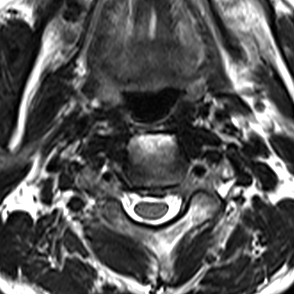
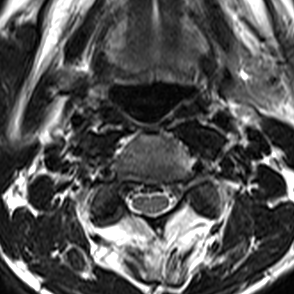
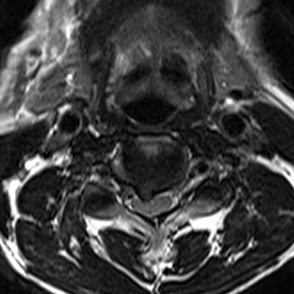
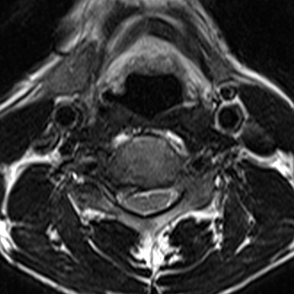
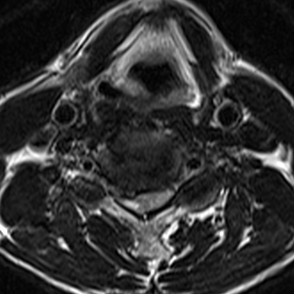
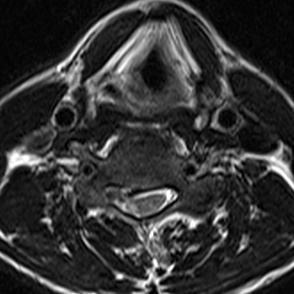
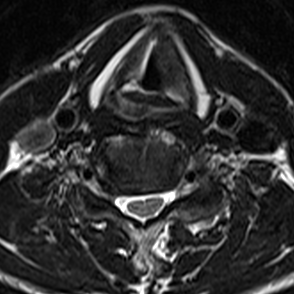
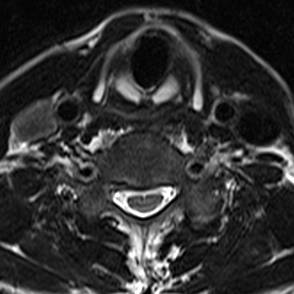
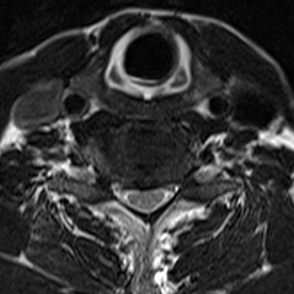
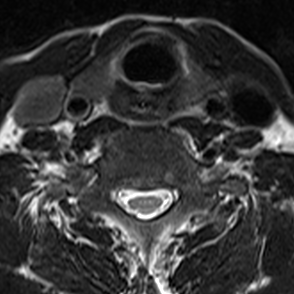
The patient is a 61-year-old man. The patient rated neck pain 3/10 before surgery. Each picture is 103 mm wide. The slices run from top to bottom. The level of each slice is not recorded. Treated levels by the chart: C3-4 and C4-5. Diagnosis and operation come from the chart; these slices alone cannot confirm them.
Transverse T2 MRI of the cervical spine. The patient has symptomatic cervical spondylosis.